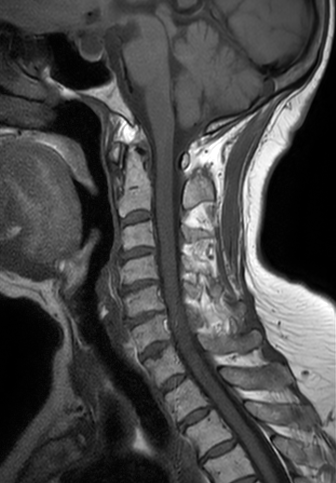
Image 1: T1-weighted MRI in the sagittal plane.
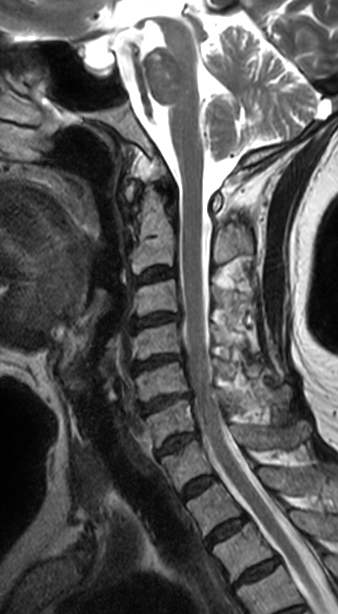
Image 2: sagittal T2-weighted MRI.
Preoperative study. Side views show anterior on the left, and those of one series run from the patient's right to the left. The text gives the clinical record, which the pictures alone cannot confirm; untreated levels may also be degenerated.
Clinical diagnosis: cervical spondylosis. One disc level was treated: C5-6.